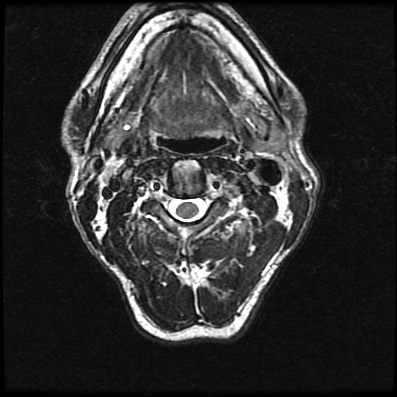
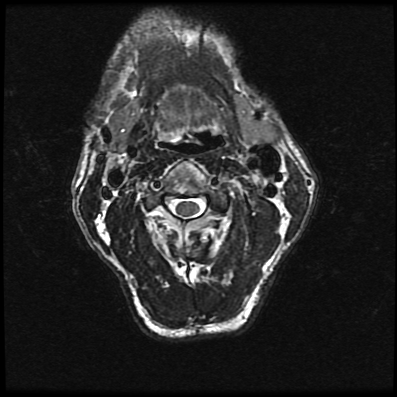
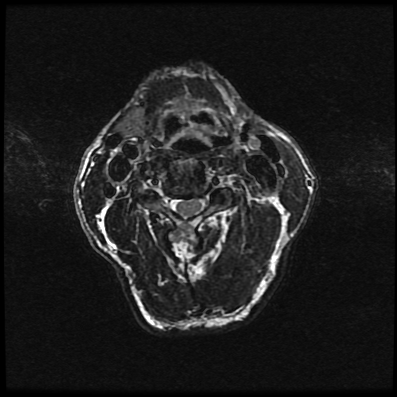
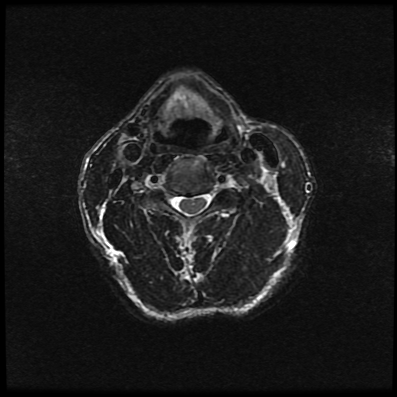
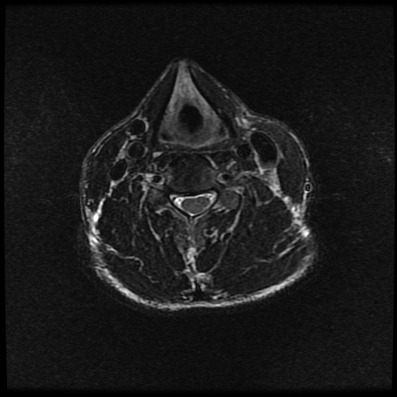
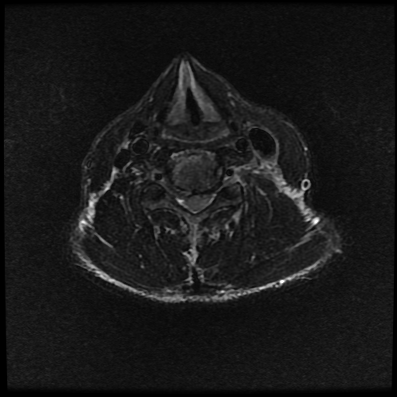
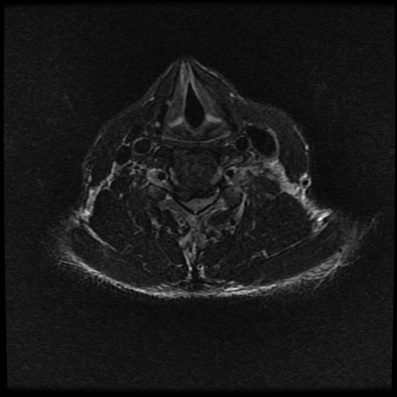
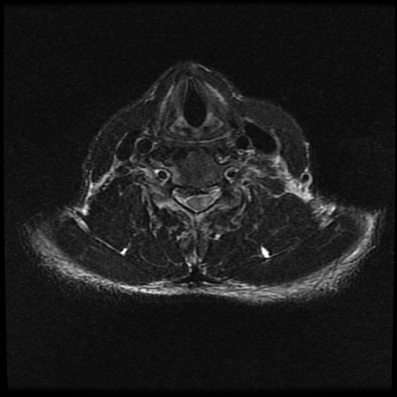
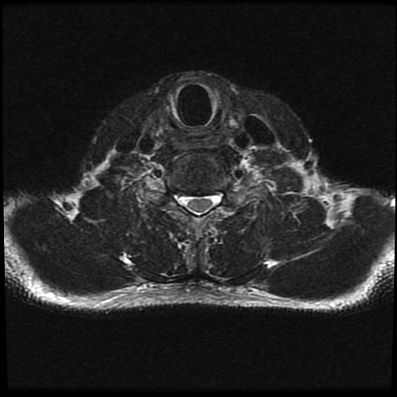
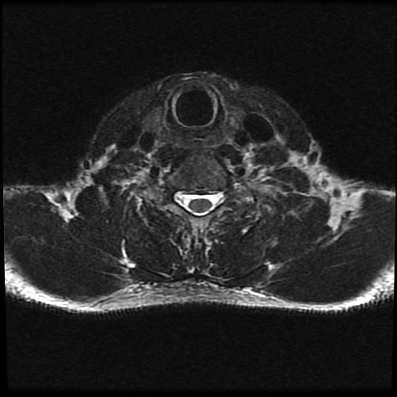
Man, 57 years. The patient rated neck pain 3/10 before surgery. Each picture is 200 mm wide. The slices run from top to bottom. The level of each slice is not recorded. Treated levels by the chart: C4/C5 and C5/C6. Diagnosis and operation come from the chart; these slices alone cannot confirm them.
Axial T2-weighted MRI of the cervical spine. Diagnosis: cervical spondylosis. Treatment: anterior corpectomy and fusion.